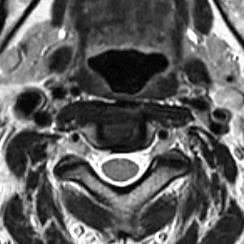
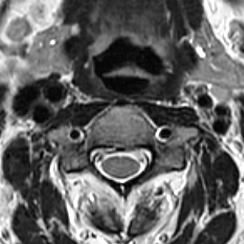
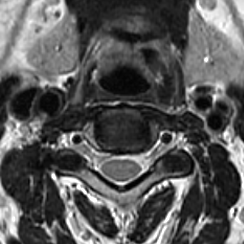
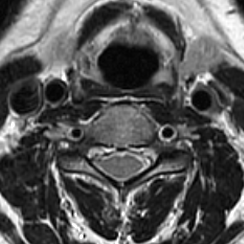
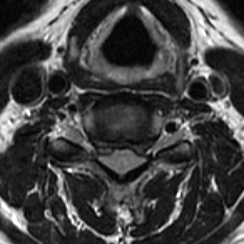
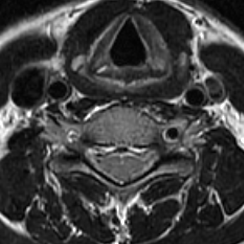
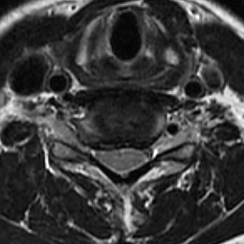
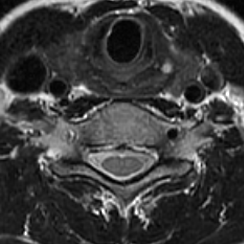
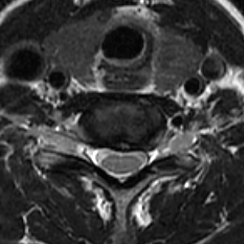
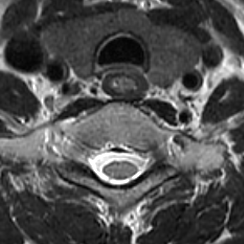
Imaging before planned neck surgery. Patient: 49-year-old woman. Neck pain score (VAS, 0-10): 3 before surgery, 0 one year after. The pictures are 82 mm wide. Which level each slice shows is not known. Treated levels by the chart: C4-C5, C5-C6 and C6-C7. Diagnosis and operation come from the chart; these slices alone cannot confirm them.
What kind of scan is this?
This is an axial T2-weighted MRI of the neck.
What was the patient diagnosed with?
Symptomatic cervical spondylosis.
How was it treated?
The patient went on to anterior cervical discectomy and fusion (ACDF).